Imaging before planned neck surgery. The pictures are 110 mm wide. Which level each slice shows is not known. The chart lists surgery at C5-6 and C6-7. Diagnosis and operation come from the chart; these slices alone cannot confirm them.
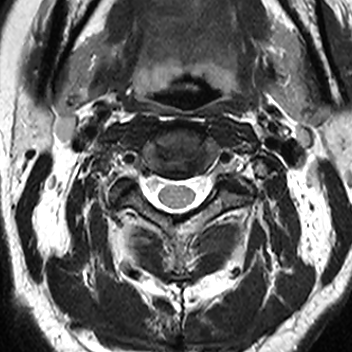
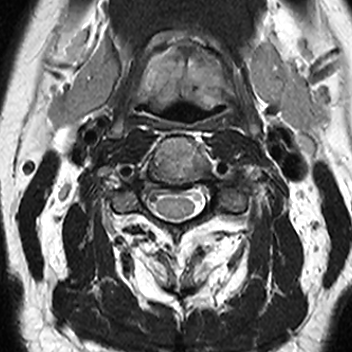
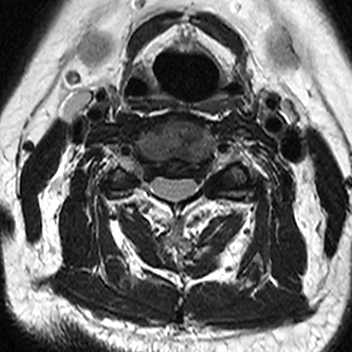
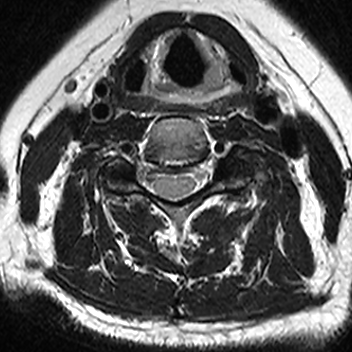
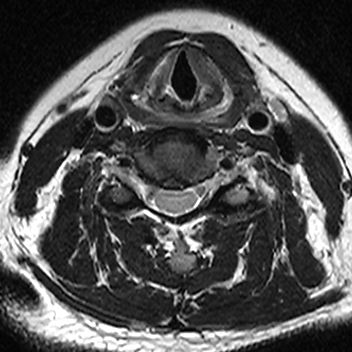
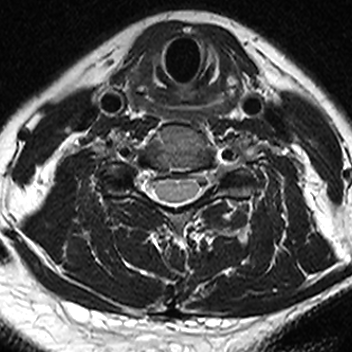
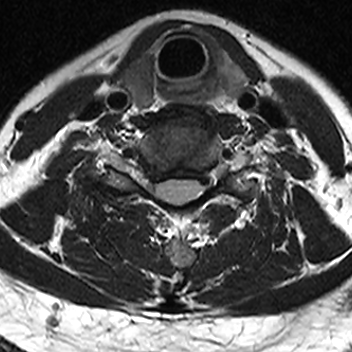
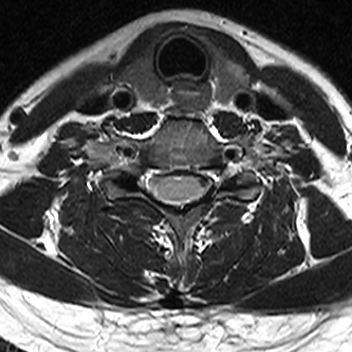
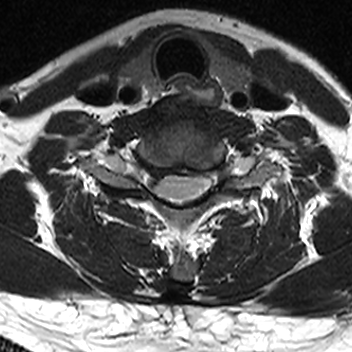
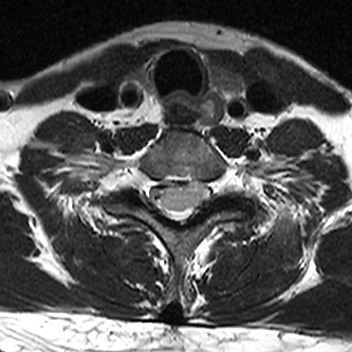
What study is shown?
T2-weighted MRI in the axial plane of the cervical spine.
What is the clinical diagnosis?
Cervical spondylosis.
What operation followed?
Surgery was anterior discectomy and fusion.